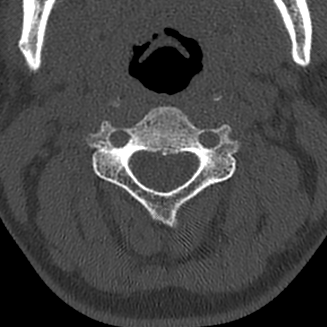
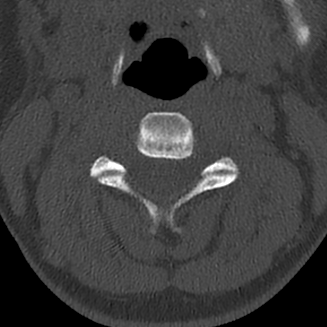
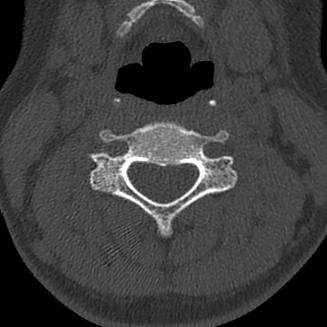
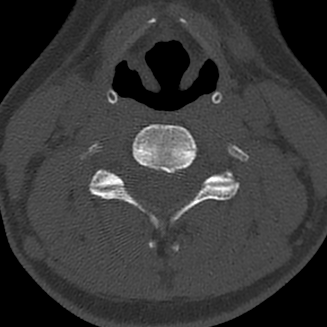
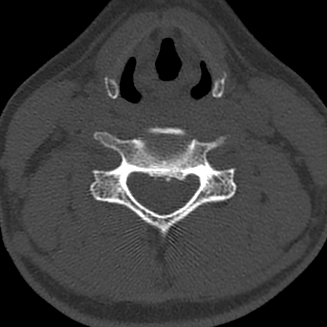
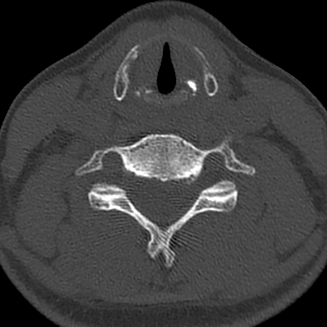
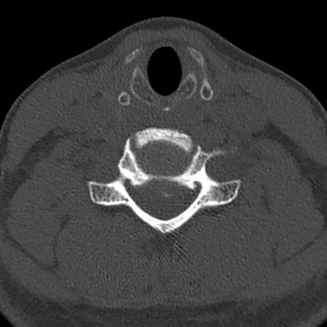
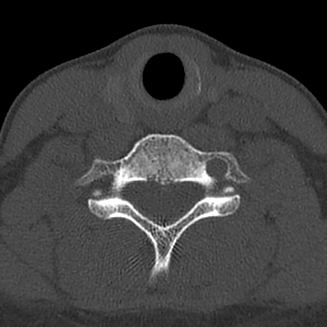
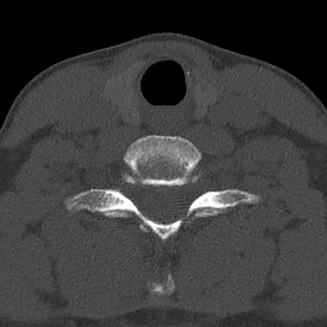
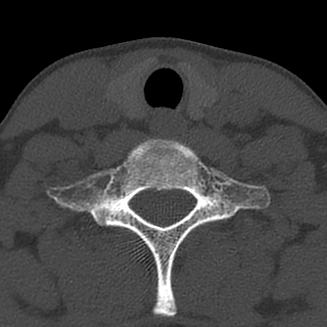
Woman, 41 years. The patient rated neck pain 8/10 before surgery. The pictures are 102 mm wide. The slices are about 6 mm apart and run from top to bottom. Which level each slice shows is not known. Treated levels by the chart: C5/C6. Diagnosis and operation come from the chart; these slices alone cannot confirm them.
Cervical spine, axial CT in a bone window. The clinical diagnosis was symptomatic cervical spondylosis. Surgery was ACDF.